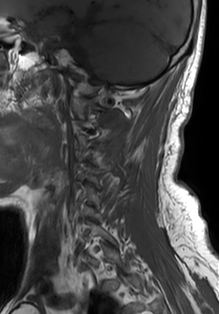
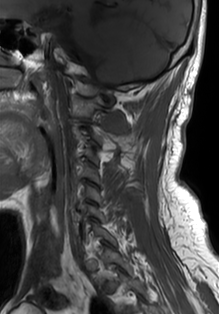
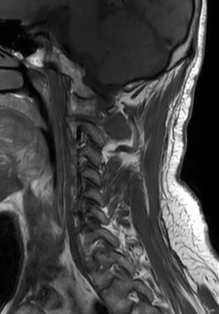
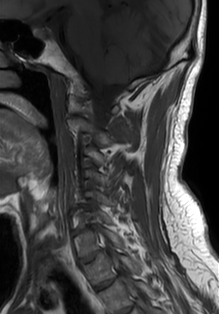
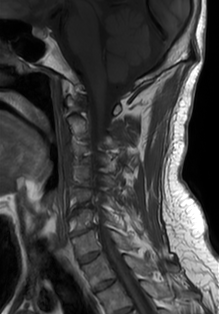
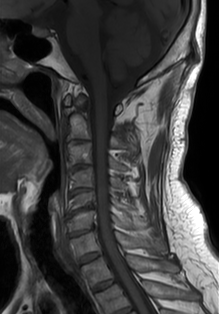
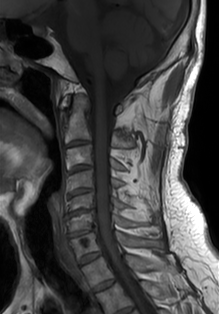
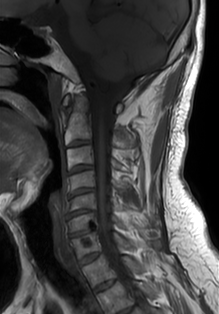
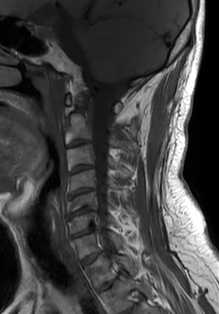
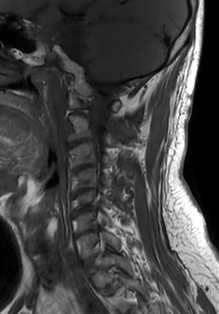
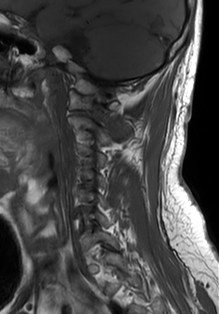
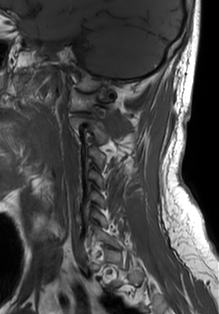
Images 1 to 12: sagittal T1 MRI.
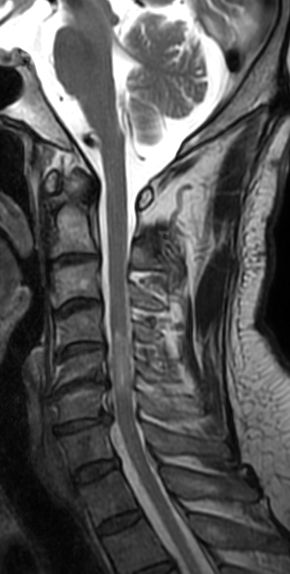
Image 13: sagittal T2-weighted MRI.
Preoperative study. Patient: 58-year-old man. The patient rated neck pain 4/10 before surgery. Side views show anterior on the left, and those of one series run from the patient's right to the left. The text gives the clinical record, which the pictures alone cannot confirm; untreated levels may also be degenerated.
{"study": "cervical spine", "clinical_diagnosis": "cervical spondylosis", "levels": ["C4-5", "C5-6", "C6-7"], "operation": "anterior cervical discectomy and fusion (ACDF)"}